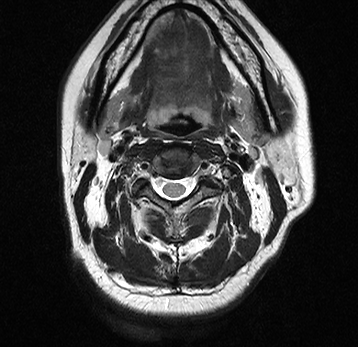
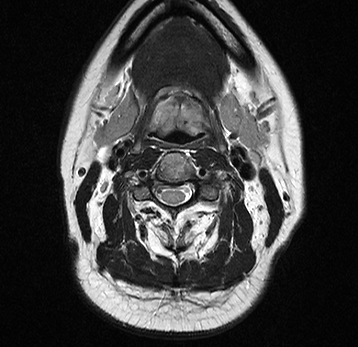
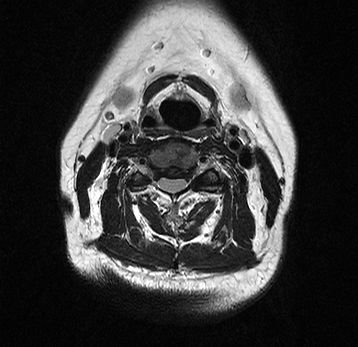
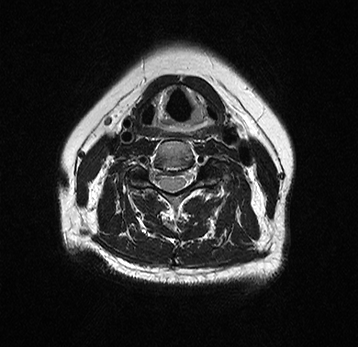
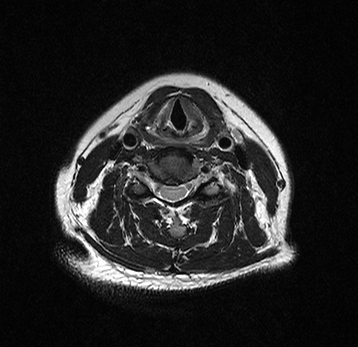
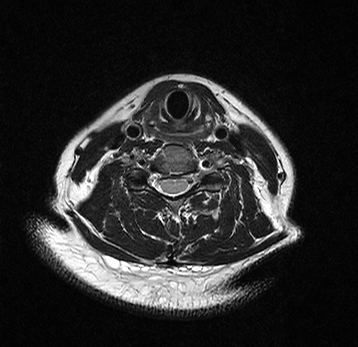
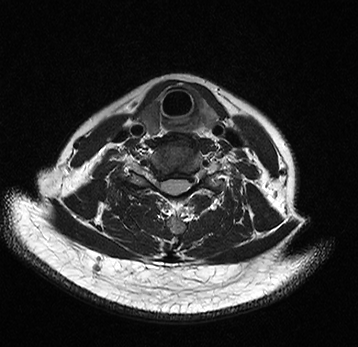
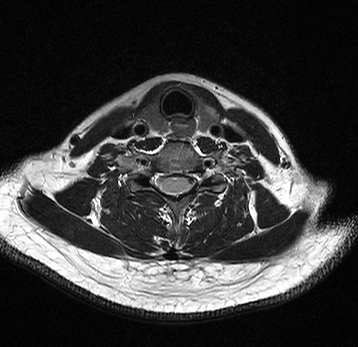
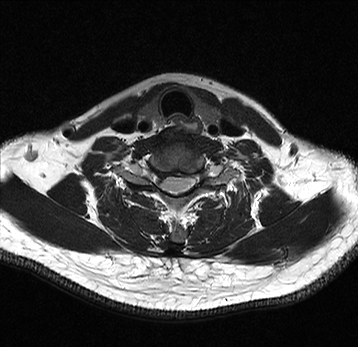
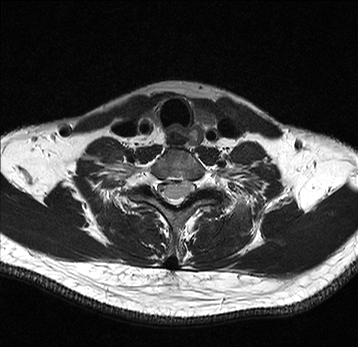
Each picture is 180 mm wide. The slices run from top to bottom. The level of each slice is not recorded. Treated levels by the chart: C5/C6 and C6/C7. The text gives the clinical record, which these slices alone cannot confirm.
Study: This is a transverse T2 MRI of the neck.
Diagnosis: spondylosis of the cervical spine. The patient went on to anterior cervical discectomy and fusion.